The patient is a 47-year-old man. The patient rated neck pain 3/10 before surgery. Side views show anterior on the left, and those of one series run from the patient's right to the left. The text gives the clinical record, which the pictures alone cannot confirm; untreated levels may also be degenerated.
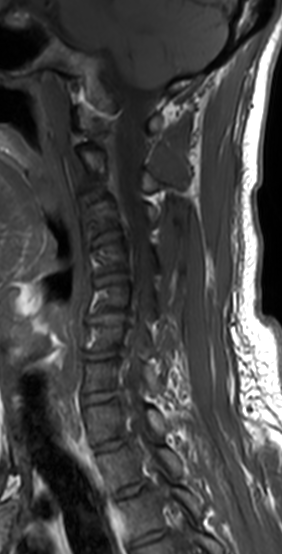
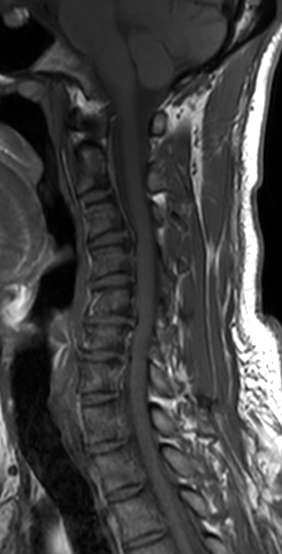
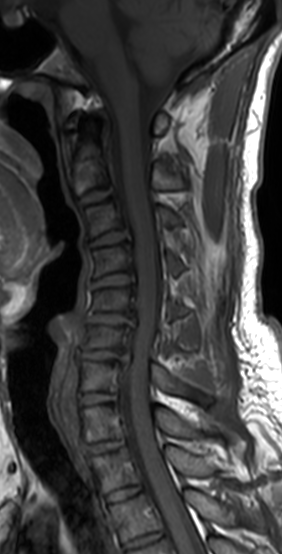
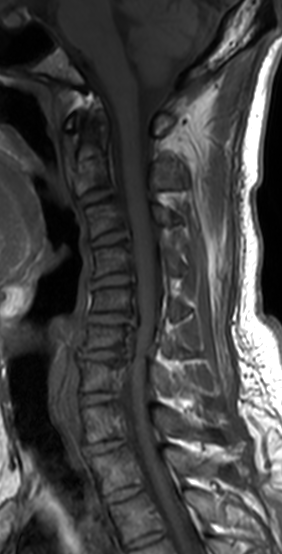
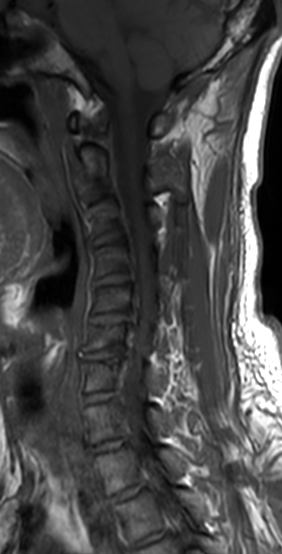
Images 1 to 5: sagittal T1 MRI.
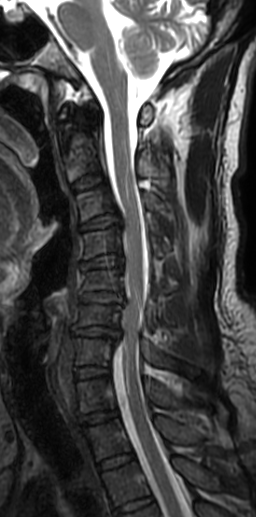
Image 6: sagittal T2-weighted MRI.
The patient has symptomatic cervical spondylosis. Surgery treated C5-C6 and C6-C7. The patient went on to anterior cervical discectomy and fusion at C5-C6 and C6-C7.